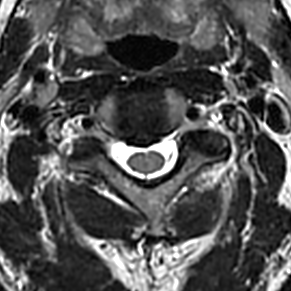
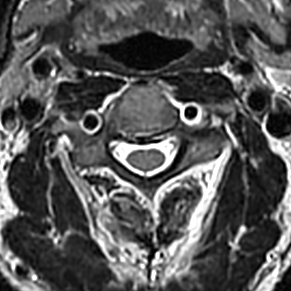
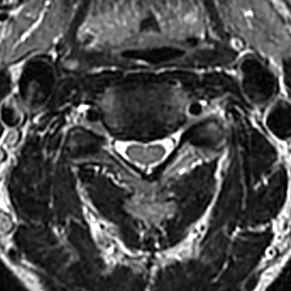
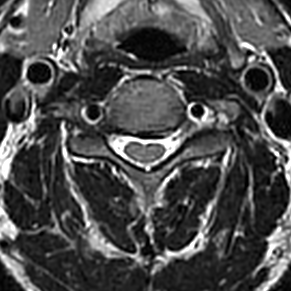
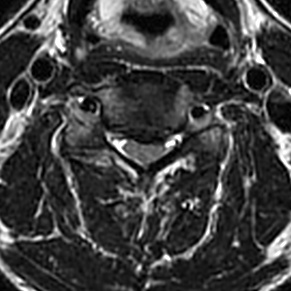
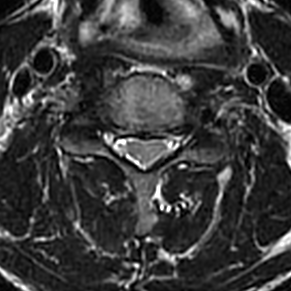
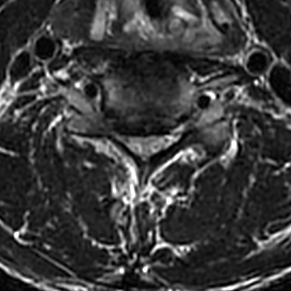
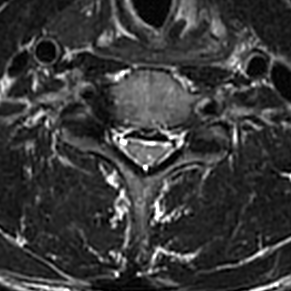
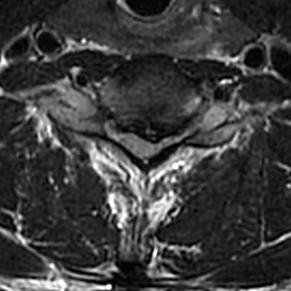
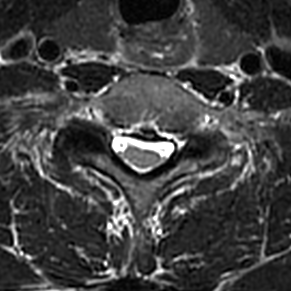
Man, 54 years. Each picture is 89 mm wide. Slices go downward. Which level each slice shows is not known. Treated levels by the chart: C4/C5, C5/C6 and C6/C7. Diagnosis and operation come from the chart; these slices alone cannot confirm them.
T2-weighted MRI in the axial plane of the cervical spine. Clinical diagnosis: cervical spondylosis.